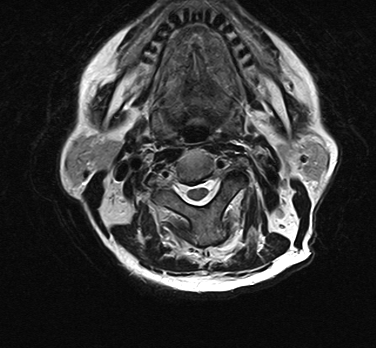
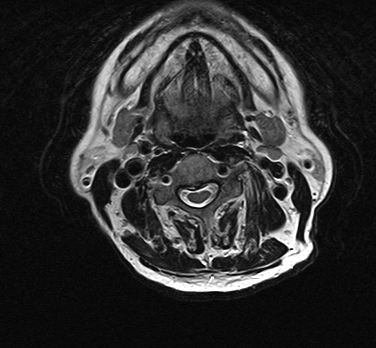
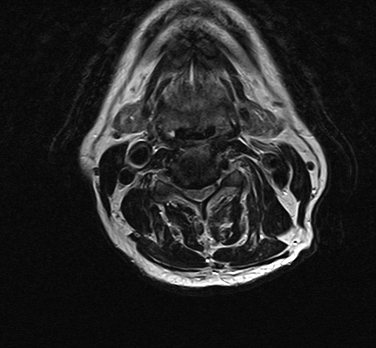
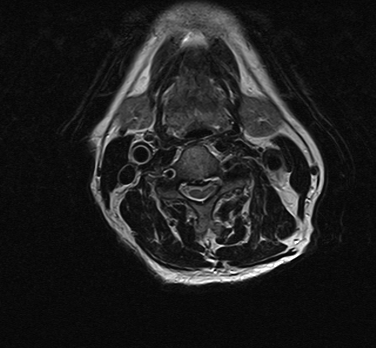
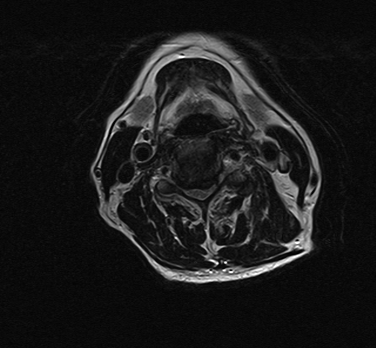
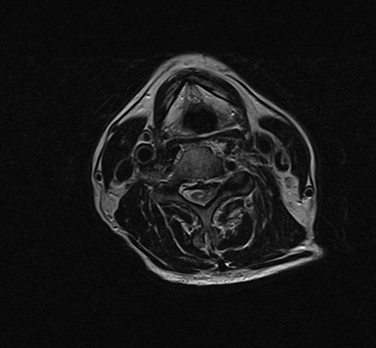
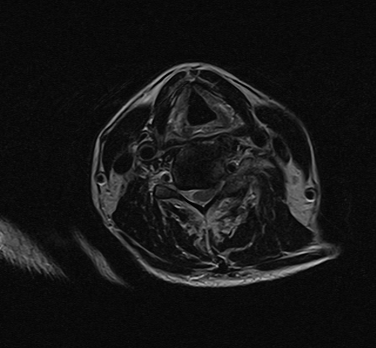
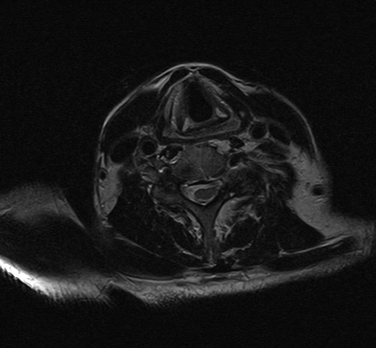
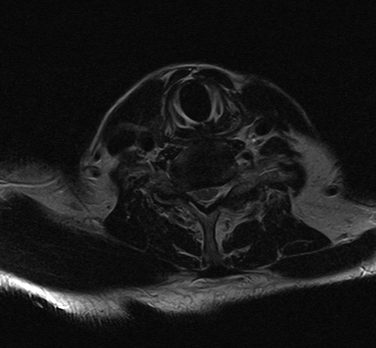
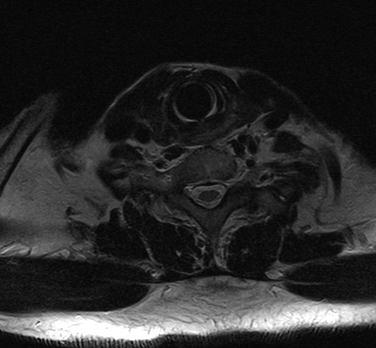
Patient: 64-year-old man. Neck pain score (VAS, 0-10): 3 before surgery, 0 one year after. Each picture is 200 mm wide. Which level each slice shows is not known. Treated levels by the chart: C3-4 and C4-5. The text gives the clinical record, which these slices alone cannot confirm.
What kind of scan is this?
Cervical spine, T2-weighted MRI in the axial plane.
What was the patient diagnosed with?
Cervical spondylosis.
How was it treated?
Surgery was anterior cervical discectomy and fusion (ACDF).